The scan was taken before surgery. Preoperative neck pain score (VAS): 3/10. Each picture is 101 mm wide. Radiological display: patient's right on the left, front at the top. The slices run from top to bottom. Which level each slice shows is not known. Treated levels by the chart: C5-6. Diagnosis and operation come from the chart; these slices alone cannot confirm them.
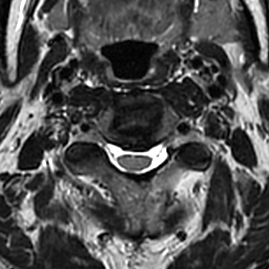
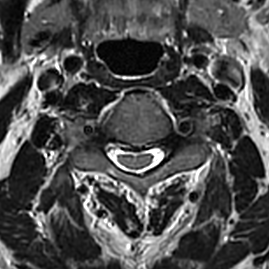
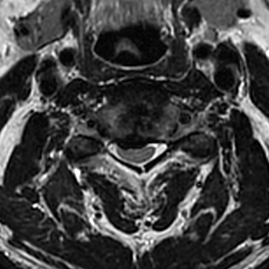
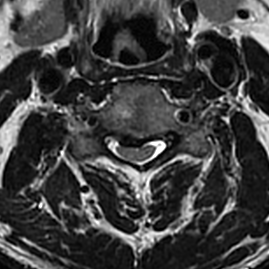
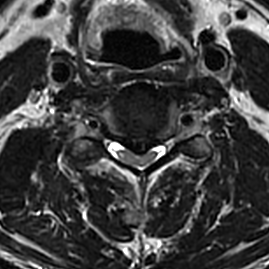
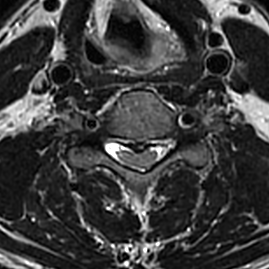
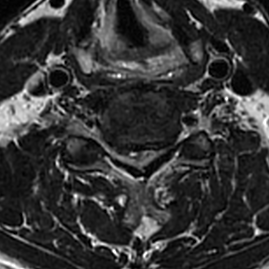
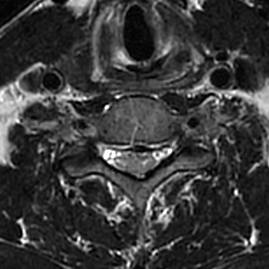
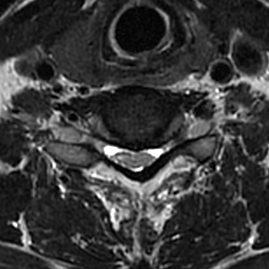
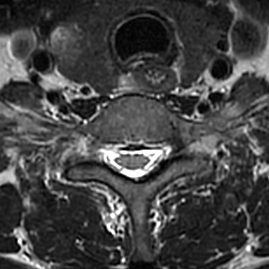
- Cervical spine, axial T2-weighted MRI.
- The patient has cervical spondylosis.
- Surgery was anterior cervical discectomy and fusion (ACDF).